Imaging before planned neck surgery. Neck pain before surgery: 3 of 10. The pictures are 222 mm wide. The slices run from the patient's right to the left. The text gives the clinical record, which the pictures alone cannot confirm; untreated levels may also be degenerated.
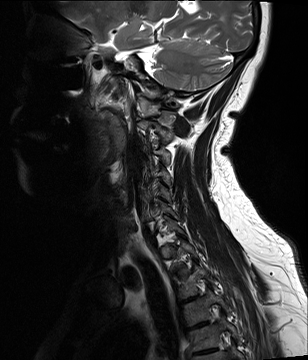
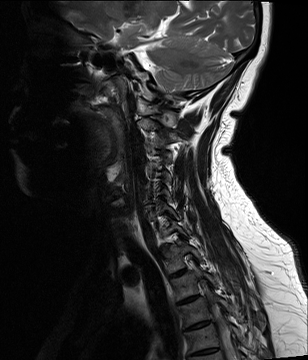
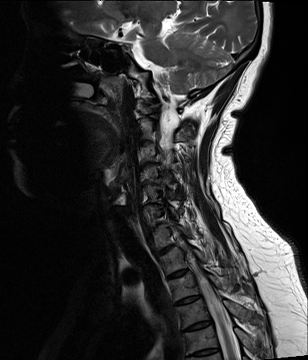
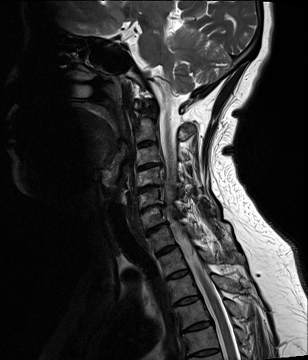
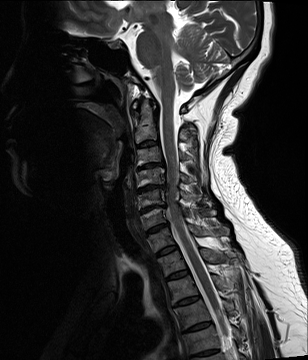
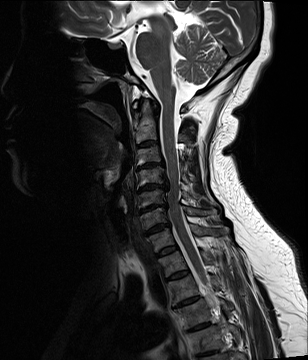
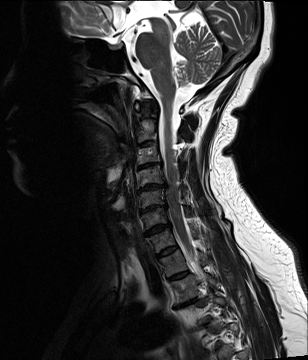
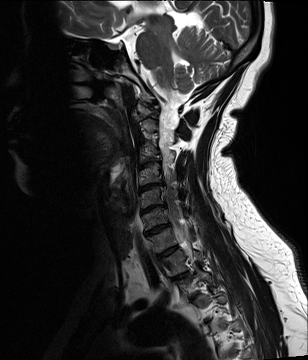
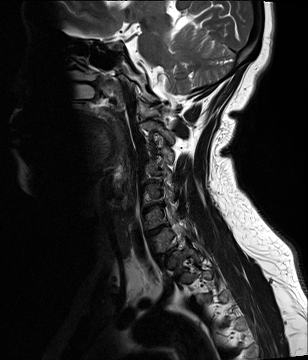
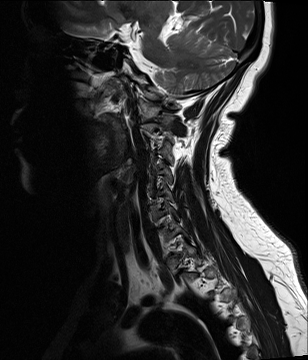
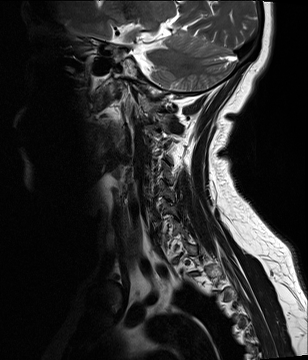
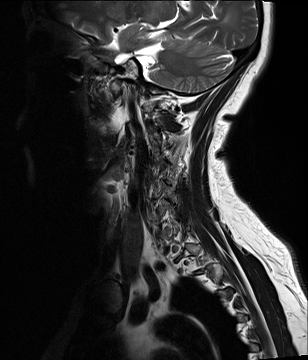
Sagittal T2 MRI of the cervical spine. Diagnosis: cervical spondylosis. Two disc levels were treated: C4/C5 and C5/C6. The patient went on to anterior cervical corpectomy and fusion of C5, which treats C4/C5 and C5/C6.